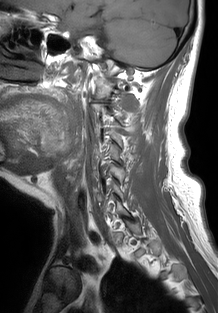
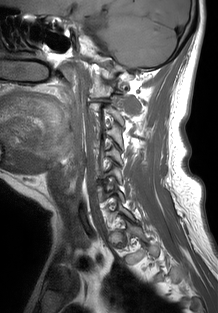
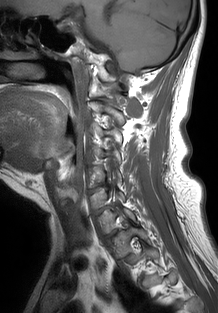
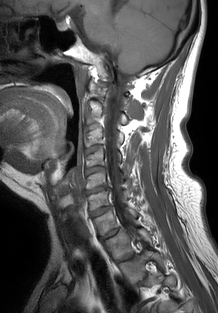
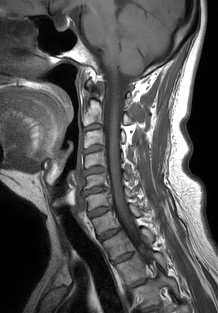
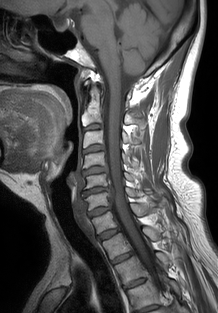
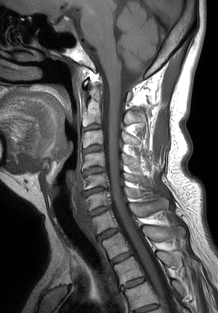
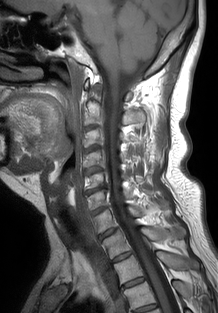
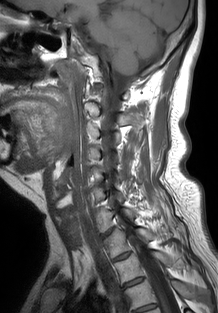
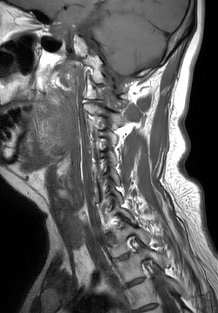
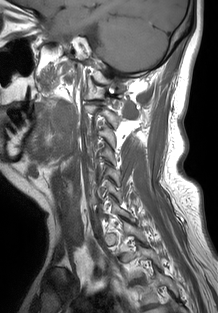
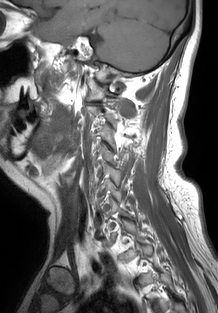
Images 1 to 12: T1-weighted MRI in the sagittal plane.
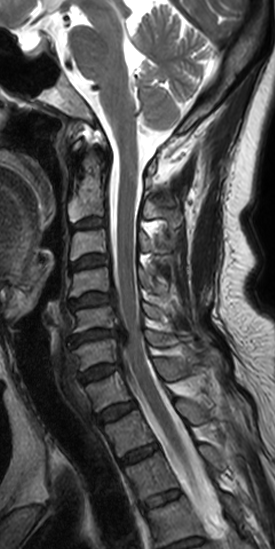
Image 13: sagittal T2-weighted MRI.
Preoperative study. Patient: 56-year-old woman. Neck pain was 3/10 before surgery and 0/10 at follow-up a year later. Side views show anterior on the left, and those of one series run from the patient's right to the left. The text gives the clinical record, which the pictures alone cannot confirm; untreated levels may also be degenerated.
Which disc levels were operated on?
C5-6.
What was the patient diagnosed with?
Symptomatic cervical spondylosis.
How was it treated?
Surgery was anterior cervical discectomy and fusion at C5-6.